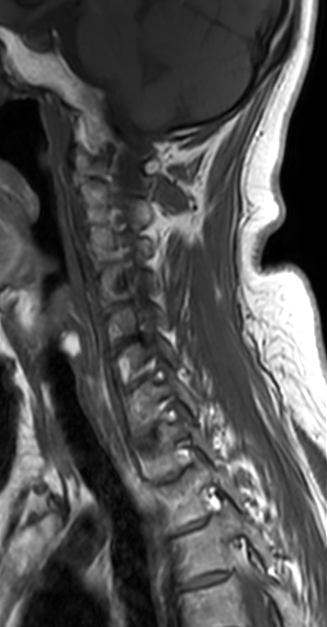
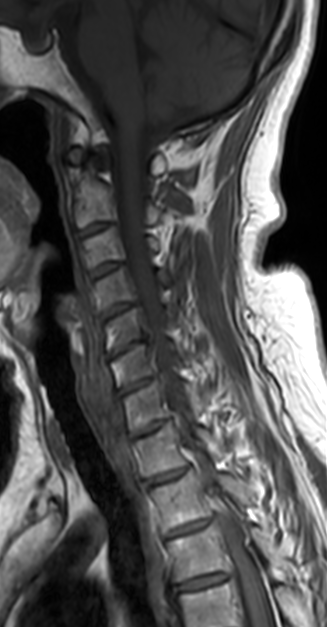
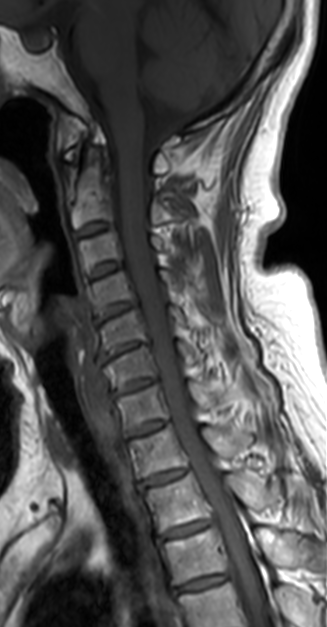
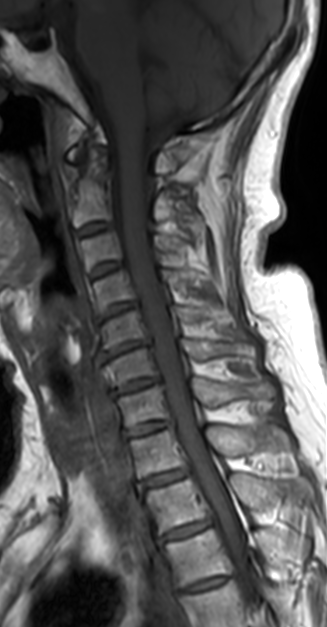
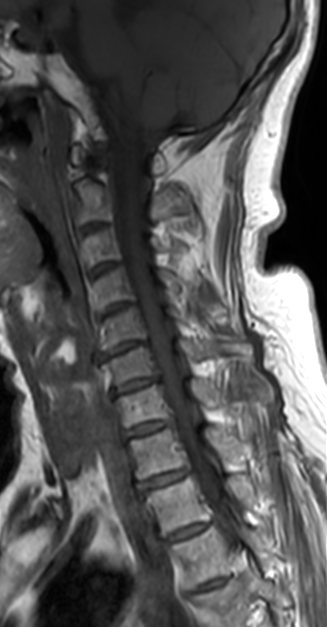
Images 1 to 5: sagittal T1 MRI.
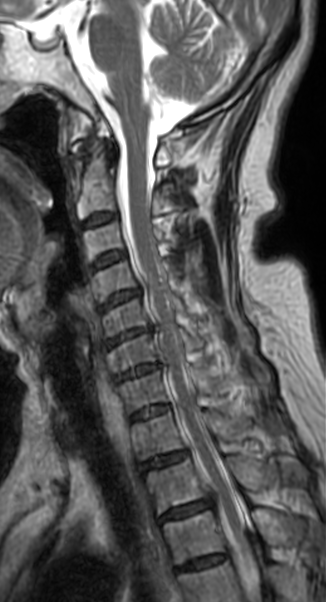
Image 6: T2-weighted MRI in the sagittal plane.
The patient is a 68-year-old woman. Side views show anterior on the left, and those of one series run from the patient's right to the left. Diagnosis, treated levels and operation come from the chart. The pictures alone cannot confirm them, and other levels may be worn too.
Clinical diagnosis: spondylosis of the cervical spine. The treated levels are C5-6 and C6-7.